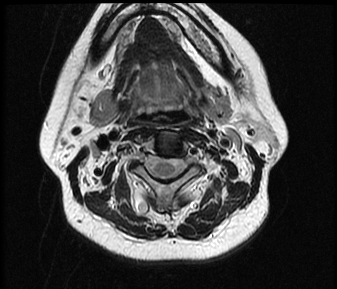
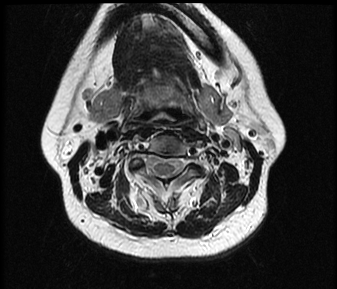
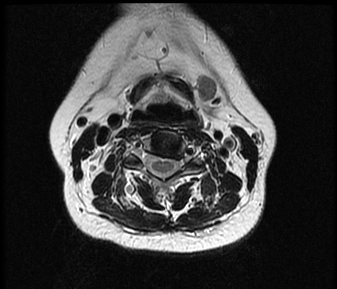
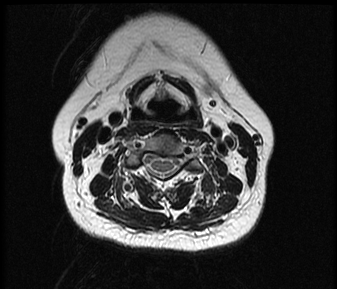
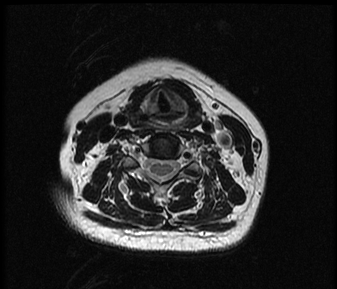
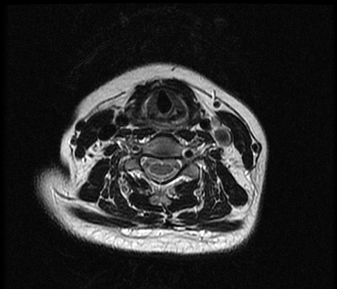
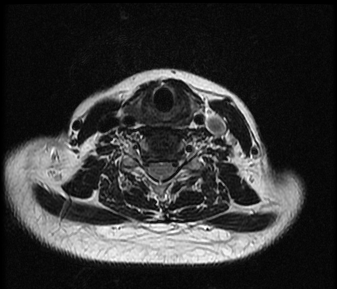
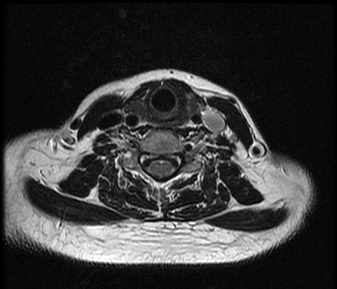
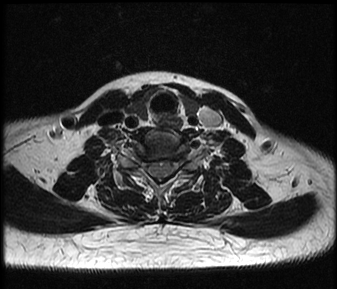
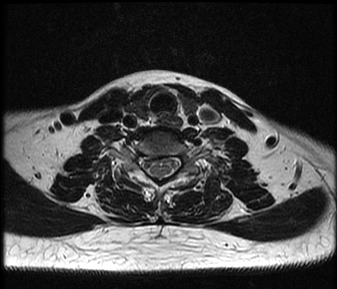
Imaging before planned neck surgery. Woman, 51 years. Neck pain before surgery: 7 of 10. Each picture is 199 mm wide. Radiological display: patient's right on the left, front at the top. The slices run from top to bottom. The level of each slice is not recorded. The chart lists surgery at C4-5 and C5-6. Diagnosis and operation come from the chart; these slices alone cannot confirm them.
Study: This is a T2-weighted MRI in the axial plane of the neck.
The clinical diagnosis was cervical spondylosis. The patient went on to anterior corpectomy and fusion.